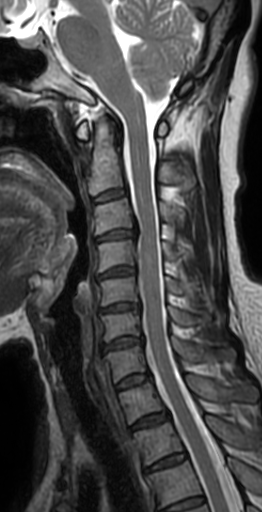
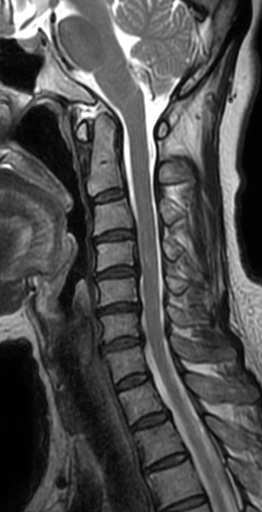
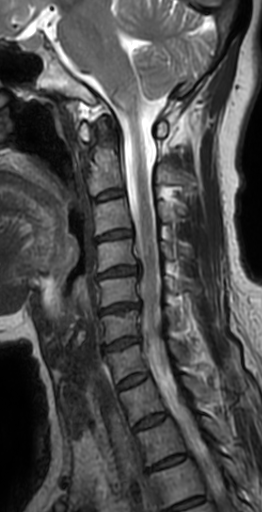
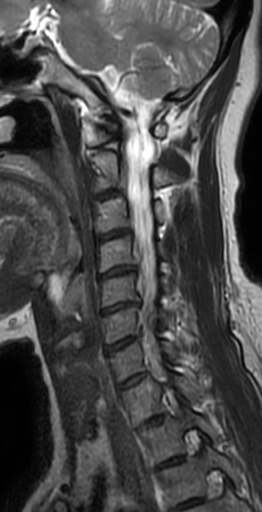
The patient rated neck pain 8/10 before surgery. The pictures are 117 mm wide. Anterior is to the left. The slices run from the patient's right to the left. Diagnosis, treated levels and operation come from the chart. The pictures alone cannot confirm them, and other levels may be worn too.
- This is a sagittal T2-weighted MRI of the neck.
- Clinical diagnosis: spondylosis of the cervical spine.
- The treated level is C4/C5.
- Treatment: anterior cervical discectomy and fusion (ACDF), C4/C5.